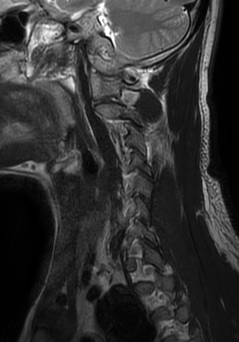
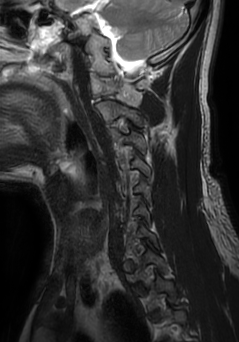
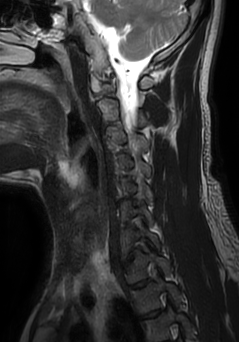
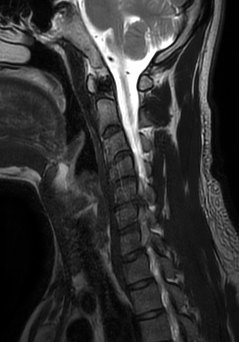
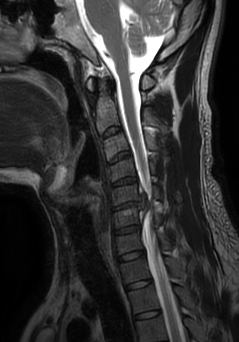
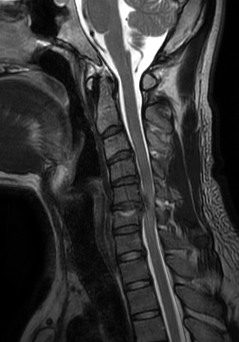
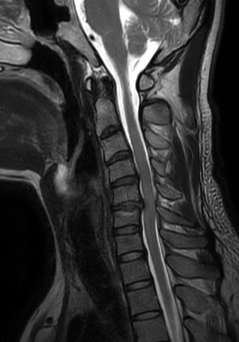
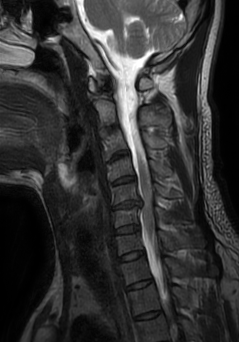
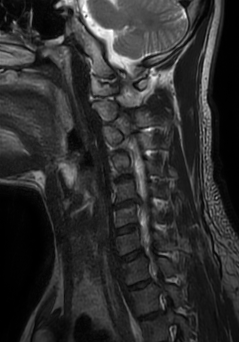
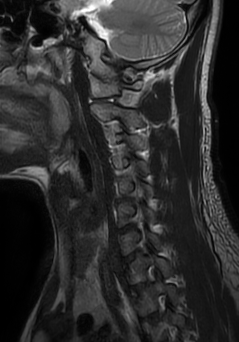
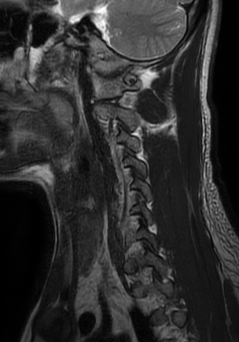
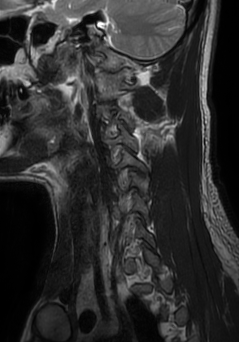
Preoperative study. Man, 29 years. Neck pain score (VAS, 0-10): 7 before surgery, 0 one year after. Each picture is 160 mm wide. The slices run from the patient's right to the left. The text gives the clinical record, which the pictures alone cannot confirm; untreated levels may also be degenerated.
Study: Sagittal T2 MRI of the cervical spine.
Clinical diagnosis: cervical spondylotic myeloradiculopathy. One disc level was treated: C5/C6. Surgery was anterior cervical discectomy and fusion (ACDF) at C5/C6.